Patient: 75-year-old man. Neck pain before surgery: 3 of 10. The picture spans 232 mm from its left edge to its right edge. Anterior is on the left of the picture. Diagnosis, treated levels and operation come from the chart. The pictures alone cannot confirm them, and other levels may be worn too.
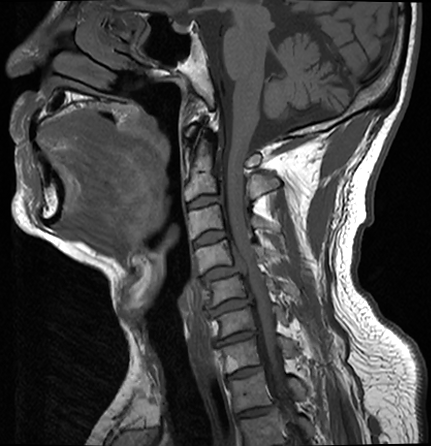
Study: Sagittal T1-weighted MRI of the cervical spine.
Diagnosis: symptomatic cervical spondylosis. Surgery treated C4/C5, C5/C6 and C6/C7.